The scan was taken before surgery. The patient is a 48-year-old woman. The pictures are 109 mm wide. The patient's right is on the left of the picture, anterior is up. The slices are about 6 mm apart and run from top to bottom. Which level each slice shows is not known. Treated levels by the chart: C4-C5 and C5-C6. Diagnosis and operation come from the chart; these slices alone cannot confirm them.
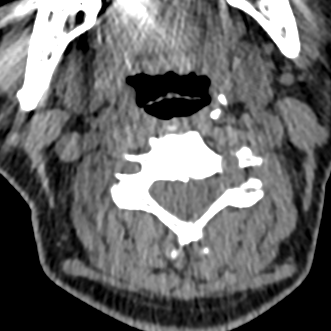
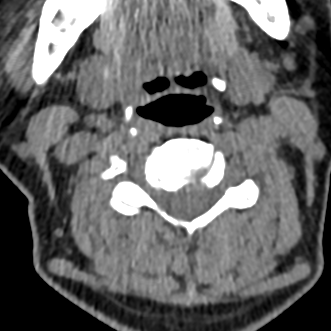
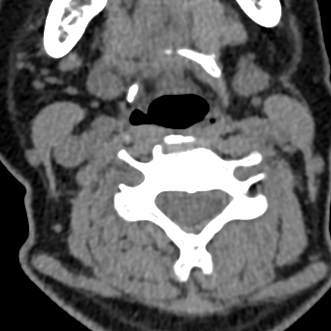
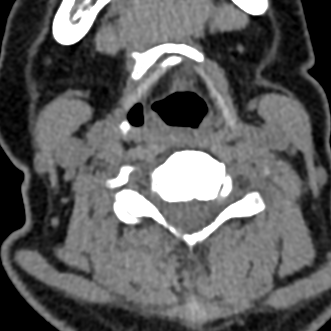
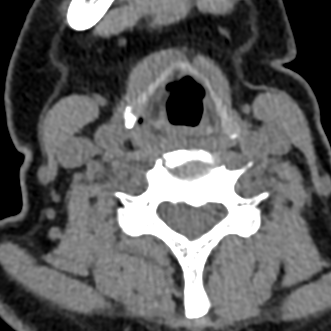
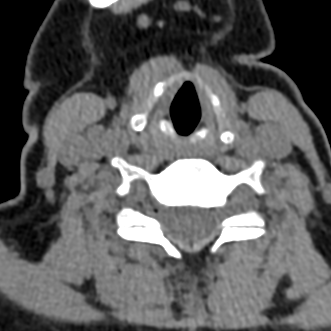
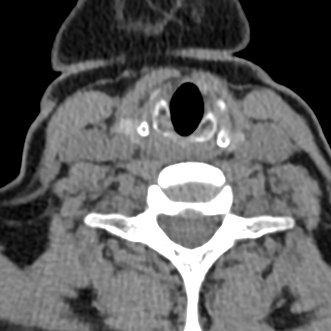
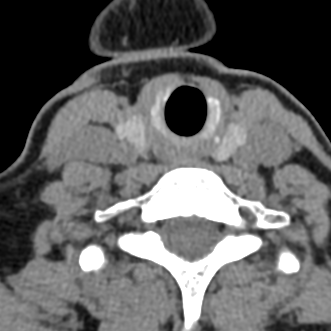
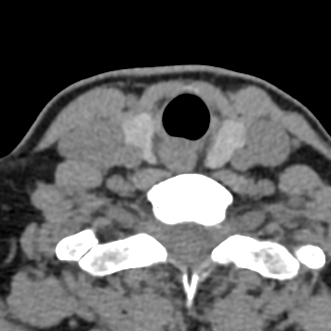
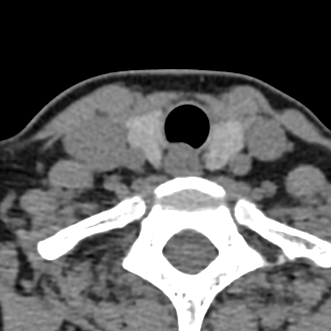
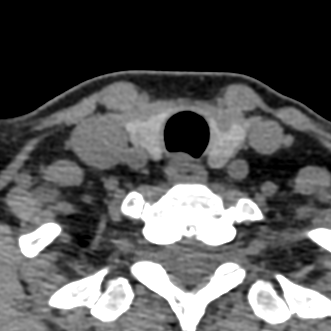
{"study": "axial CT in a soft-tissue window", "clinical_diagnosis": "cervical spondylosis", "operation": "ACDF"}